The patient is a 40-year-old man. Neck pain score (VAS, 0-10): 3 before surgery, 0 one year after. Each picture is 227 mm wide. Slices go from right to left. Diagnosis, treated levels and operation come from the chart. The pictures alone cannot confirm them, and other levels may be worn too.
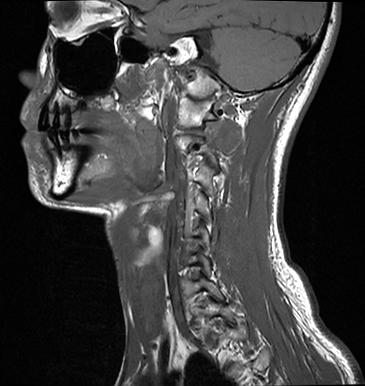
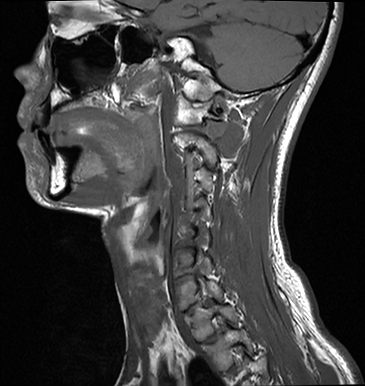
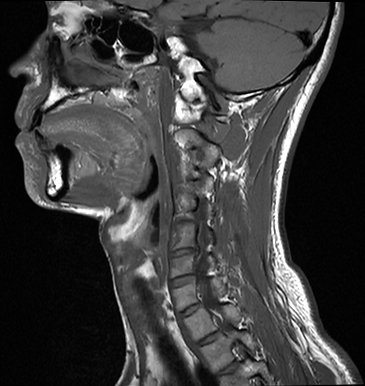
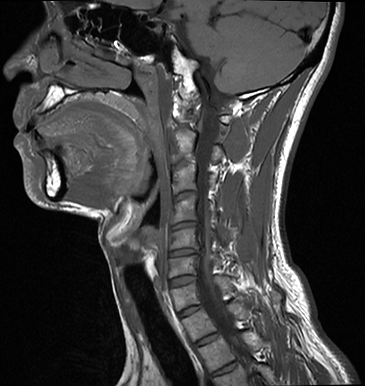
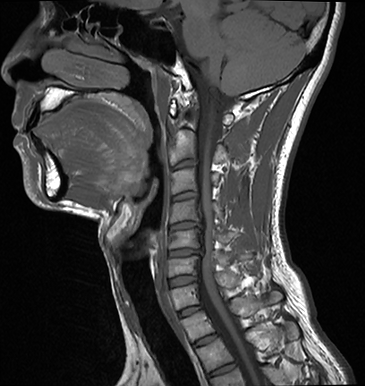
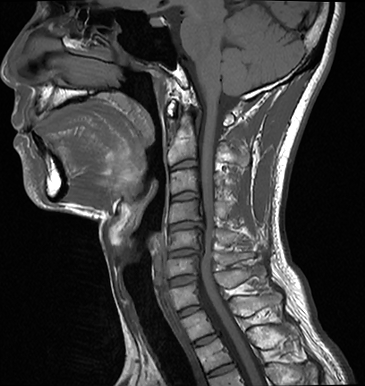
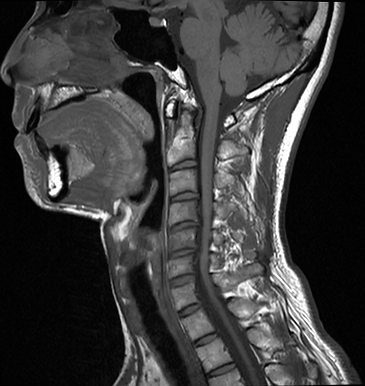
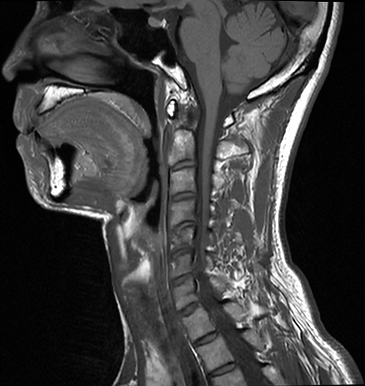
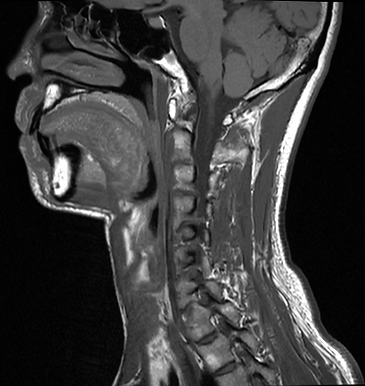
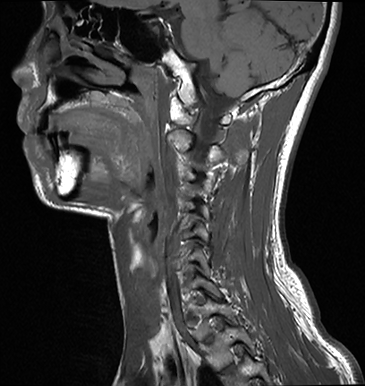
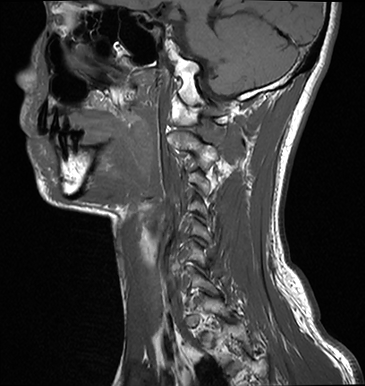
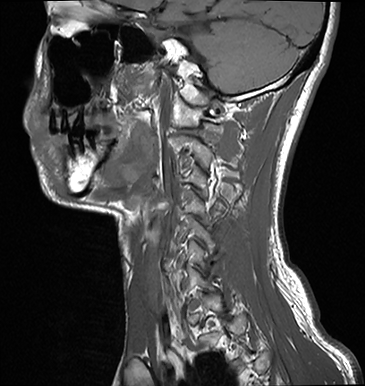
- Cervical spine, sagittal T1 MRI.
- The clinical diagnosis was mixed cervical spondylotic myelopathy and radiculopathy.
- The levels chosen for surgery are C4-5 and C5-6.
- The patient went on to anterior cervical corpectomy and fusion of C5, which treats C4-5 and C5-6.